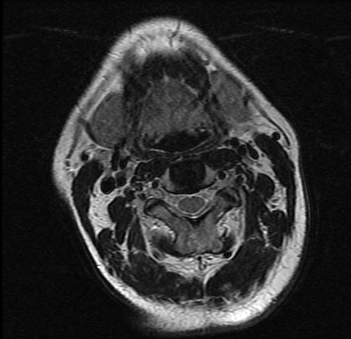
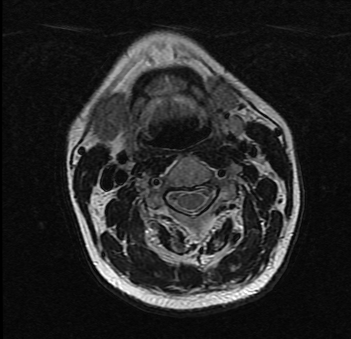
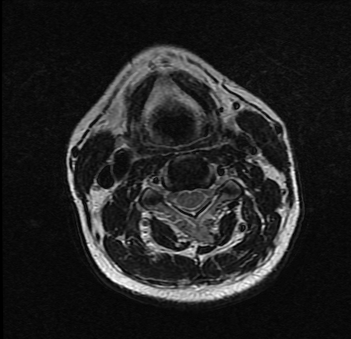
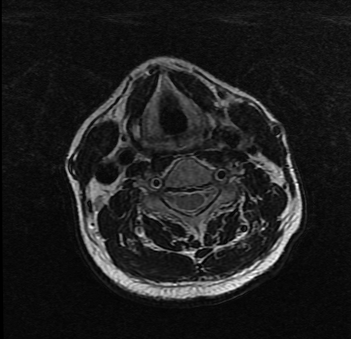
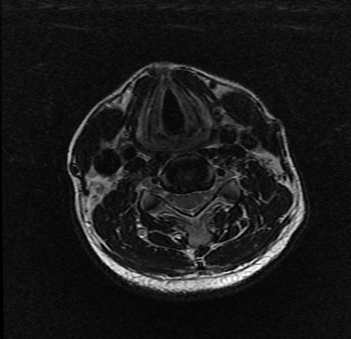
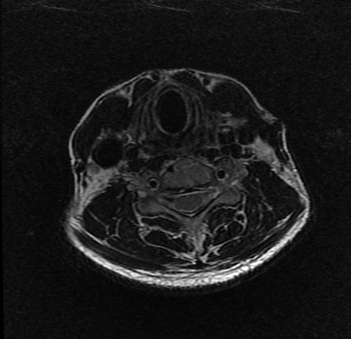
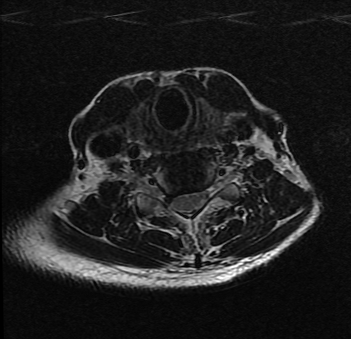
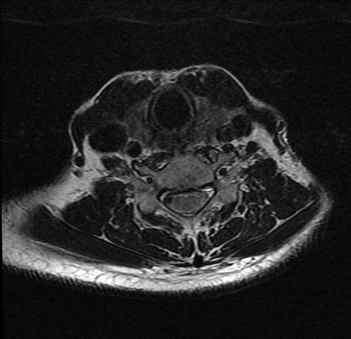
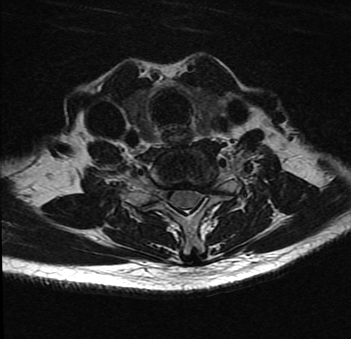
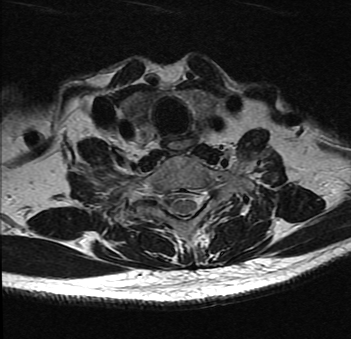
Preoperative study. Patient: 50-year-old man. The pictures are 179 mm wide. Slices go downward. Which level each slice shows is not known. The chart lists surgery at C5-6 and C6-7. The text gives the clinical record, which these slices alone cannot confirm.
Transverse T2 MRI of the cervical spine. Clinical diagnosis: cervical spondylosis.